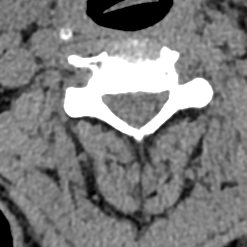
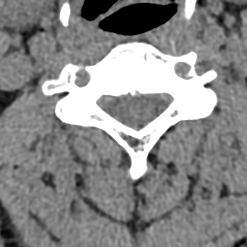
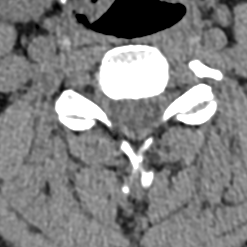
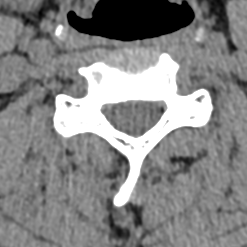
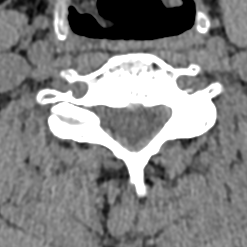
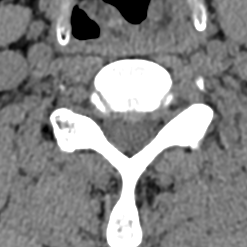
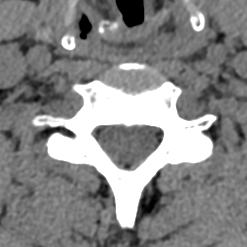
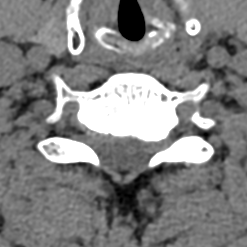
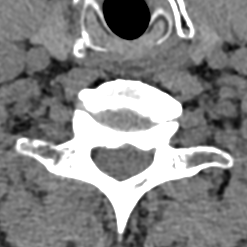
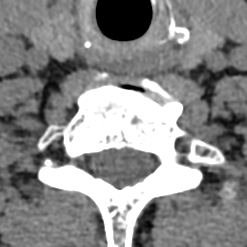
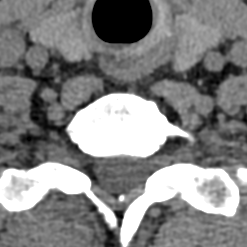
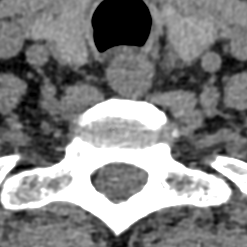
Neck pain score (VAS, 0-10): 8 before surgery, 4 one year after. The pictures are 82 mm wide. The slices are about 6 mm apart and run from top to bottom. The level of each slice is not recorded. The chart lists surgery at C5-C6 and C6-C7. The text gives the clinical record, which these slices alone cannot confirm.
Study: Cervical spine, transverse CT.
Clinical diagnosis: cervical spondylosis. The patient went on to ACDF.